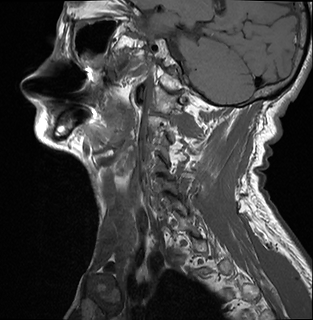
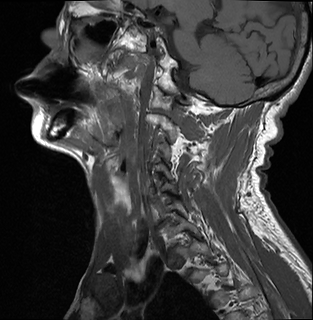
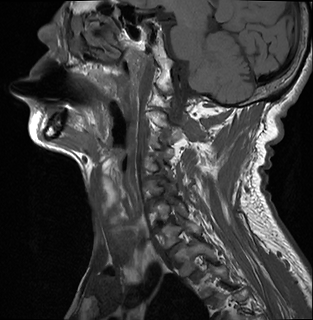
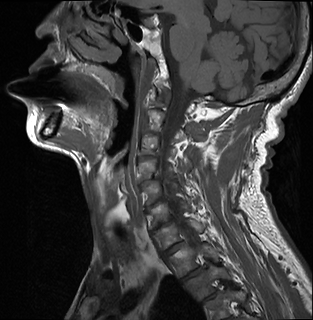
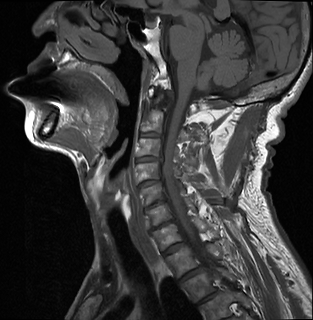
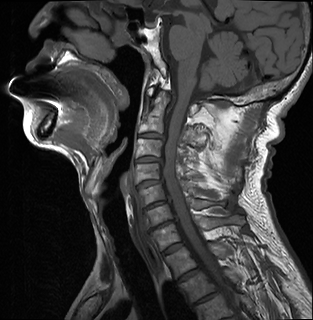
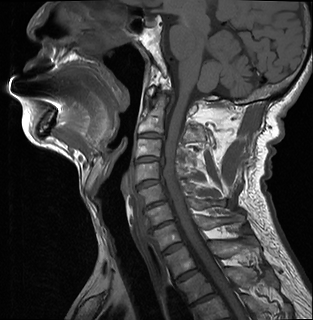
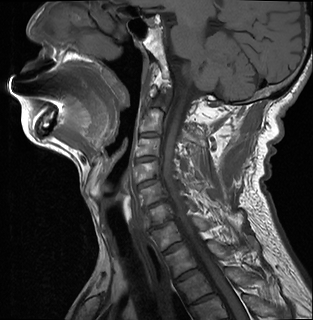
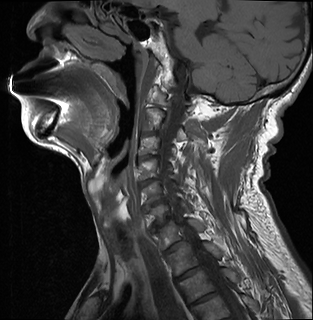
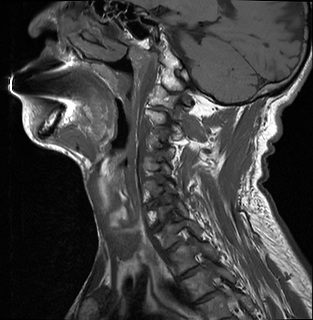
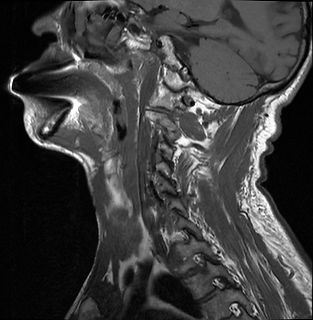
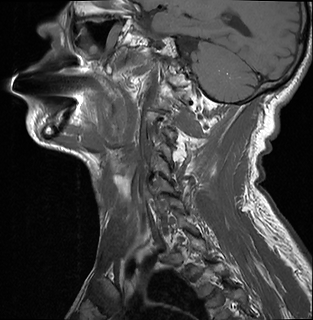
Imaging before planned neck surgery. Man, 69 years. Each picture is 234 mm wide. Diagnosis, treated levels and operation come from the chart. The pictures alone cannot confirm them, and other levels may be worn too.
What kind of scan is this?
Sagittal T1 MRI of the cervical spine.
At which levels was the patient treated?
C3-4, C4-5 and C5-6.
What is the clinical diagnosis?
Cervical spondylosis.
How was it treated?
Treatment: anterior cervical discectomy and fusion, C3-4, C4-5 and C5-6.